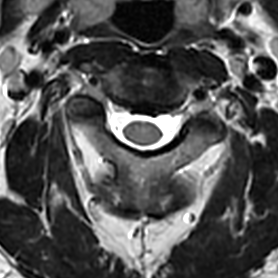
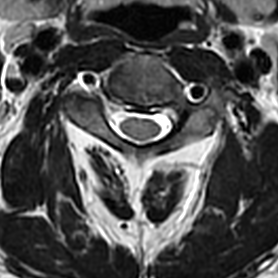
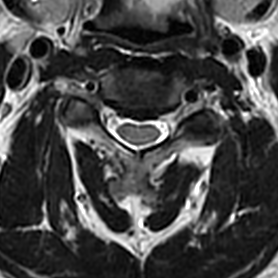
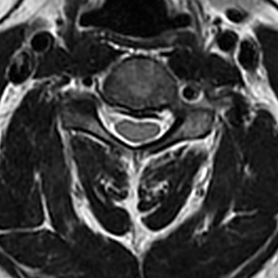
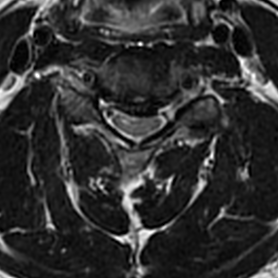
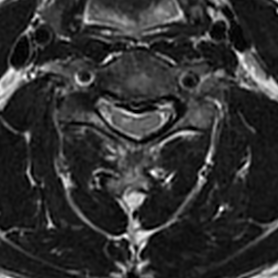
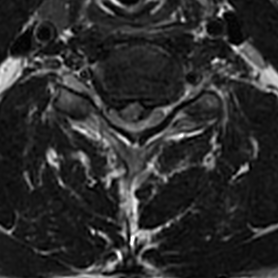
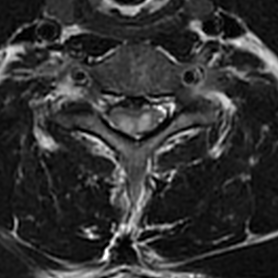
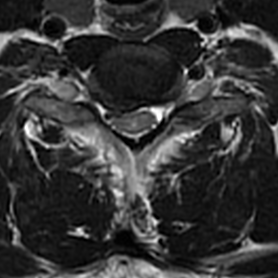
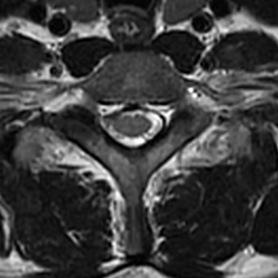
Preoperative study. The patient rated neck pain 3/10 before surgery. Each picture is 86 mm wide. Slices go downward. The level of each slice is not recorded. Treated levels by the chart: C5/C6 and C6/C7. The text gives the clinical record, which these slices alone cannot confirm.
Study: Cervical spine, axial T2-weighted MRI.
The patient has symptomatic cervical spondylosis. Treatment: anterior cervical discectomy and fusion.